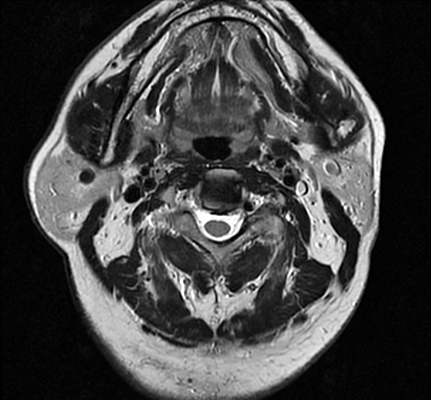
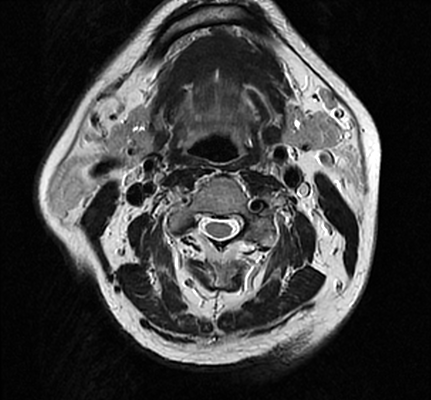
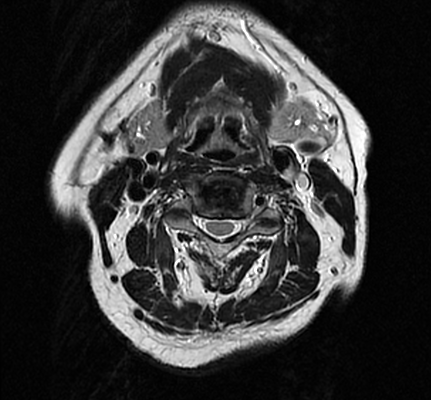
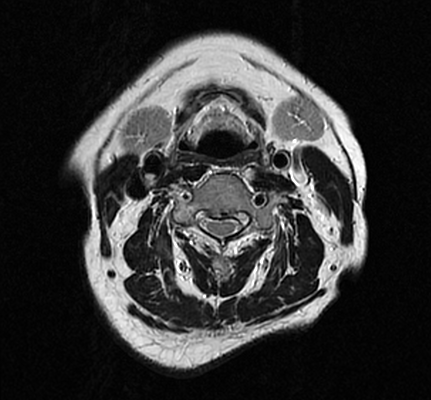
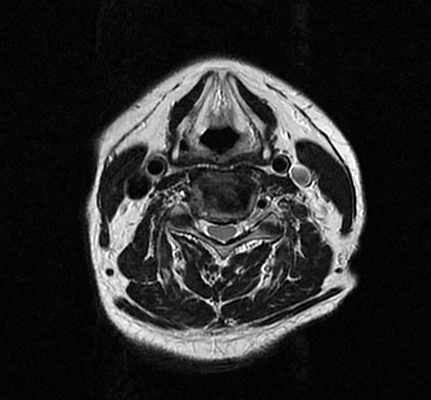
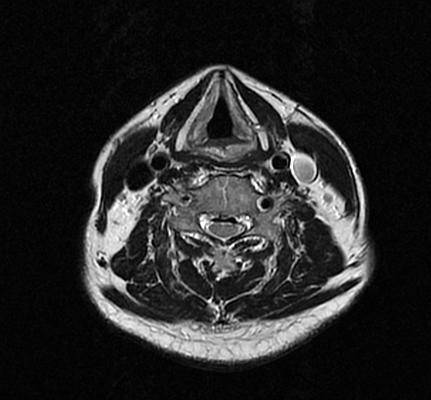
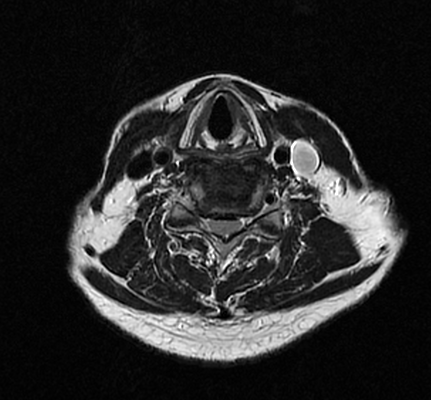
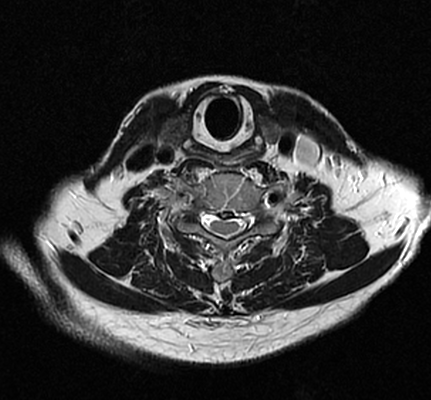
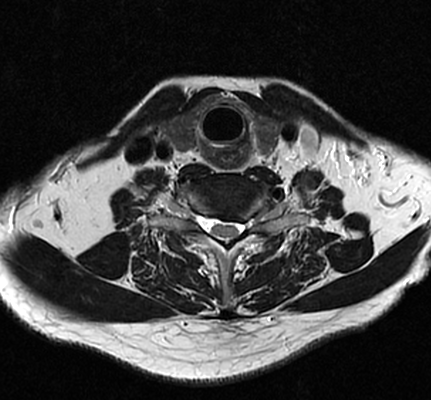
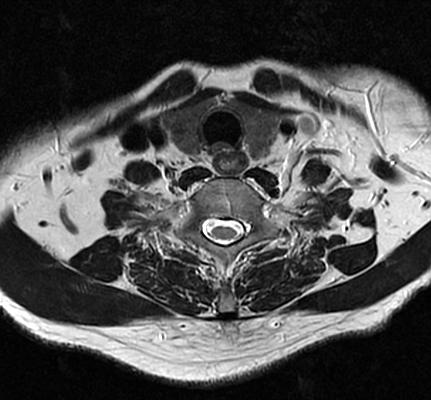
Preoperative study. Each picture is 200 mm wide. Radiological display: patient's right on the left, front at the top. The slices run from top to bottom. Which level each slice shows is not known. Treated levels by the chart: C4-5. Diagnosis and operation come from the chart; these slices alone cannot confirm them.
Study: Cervical spine, axial T2-weighted MRI.
The clinical diagnosis was cervical spondylosis.